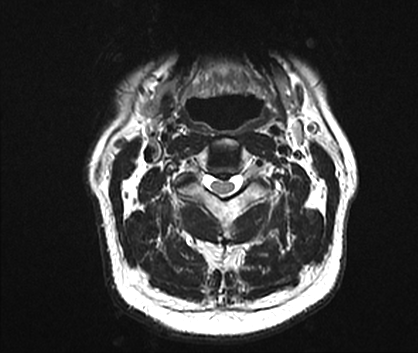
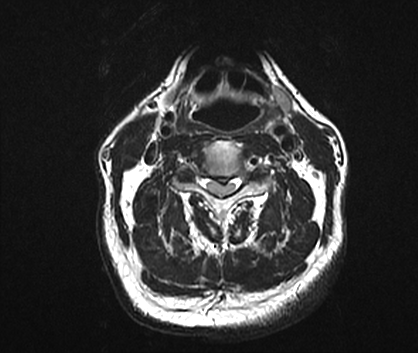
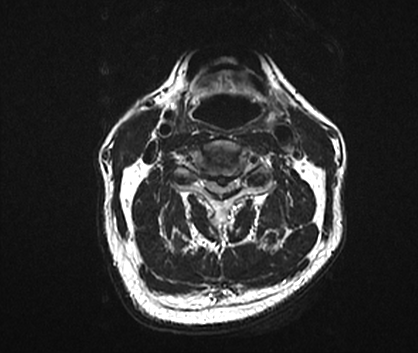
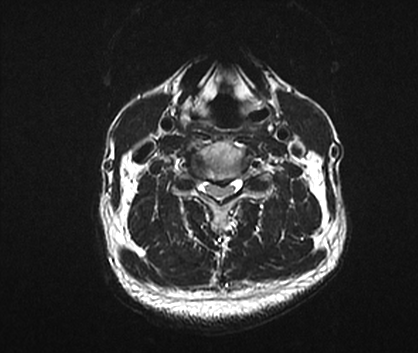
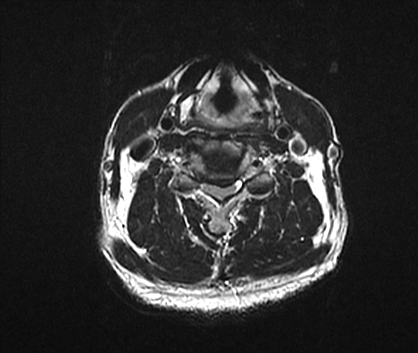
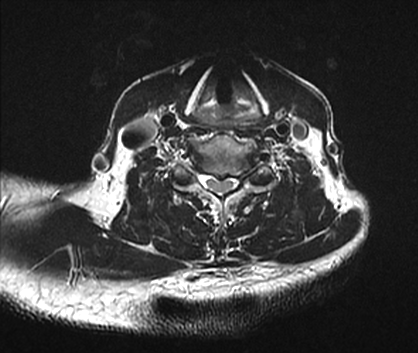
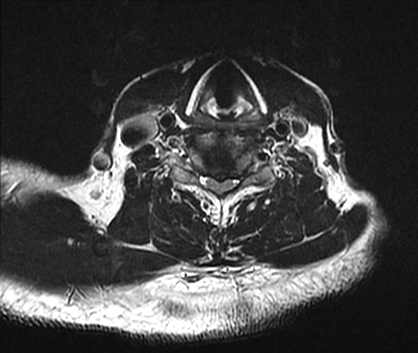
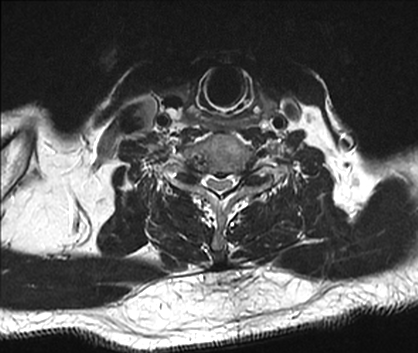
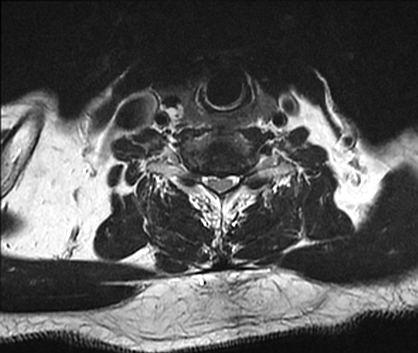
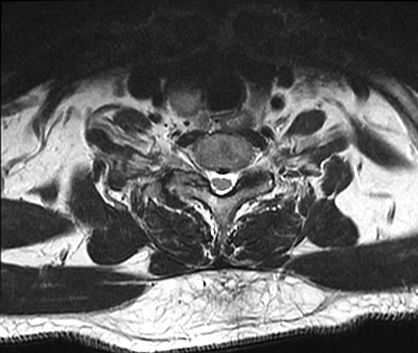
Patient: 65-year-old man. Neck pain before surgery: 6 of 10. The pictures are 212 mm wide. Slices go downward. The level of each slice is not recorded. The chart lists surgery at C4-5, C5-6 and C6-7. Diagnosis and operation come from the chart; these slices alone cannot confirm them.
- Axial T2-weighted MRI of the cervical spine.
- Diagnosis: mixed cervical spondylotic myelopathy and radiculopathy.
- Surgery was anterior cervical corpectomy and fusion.